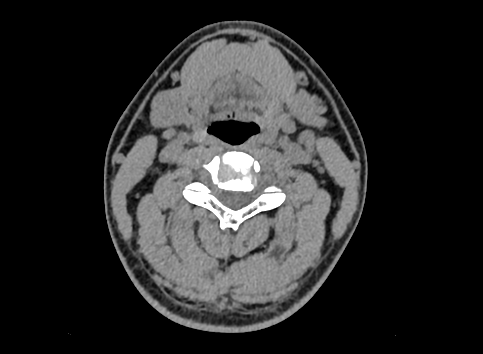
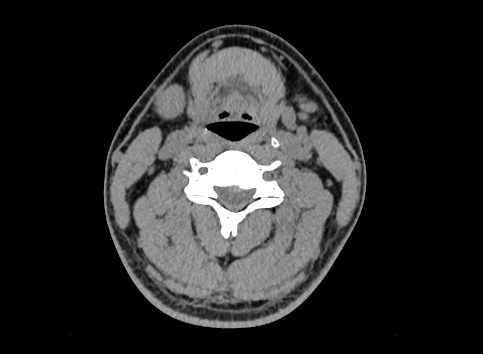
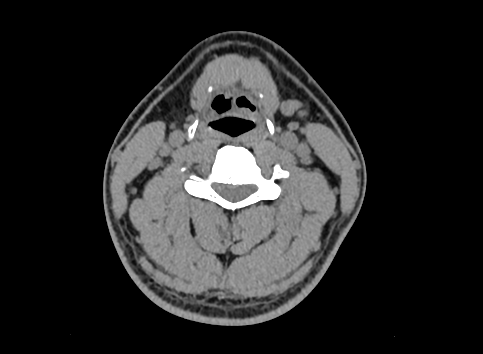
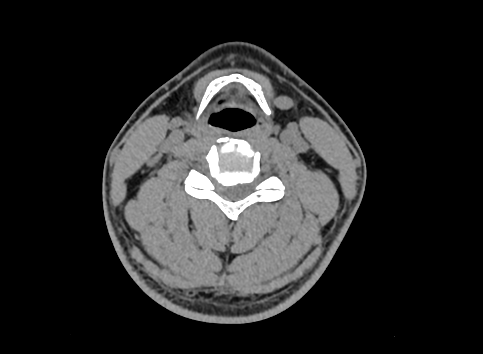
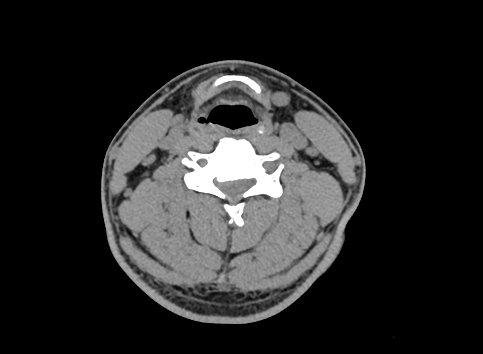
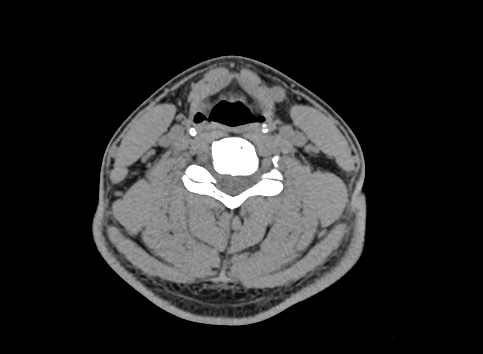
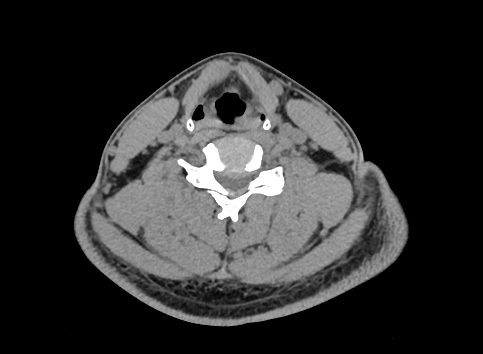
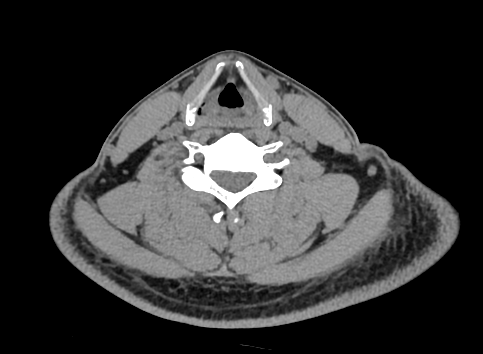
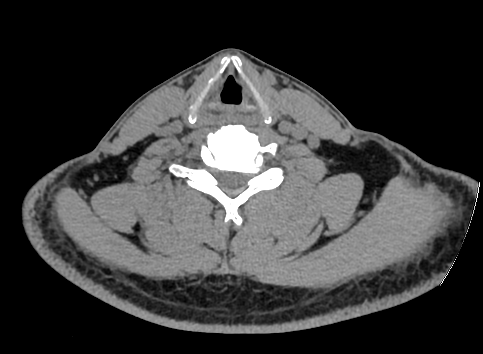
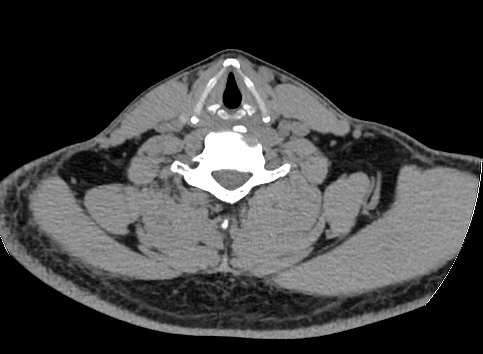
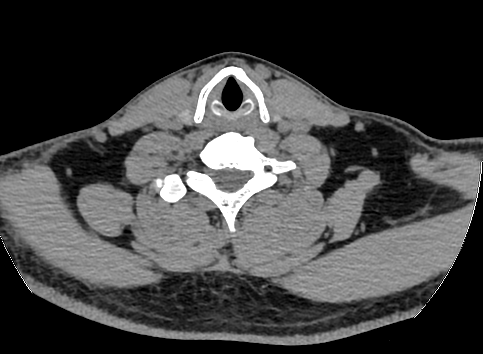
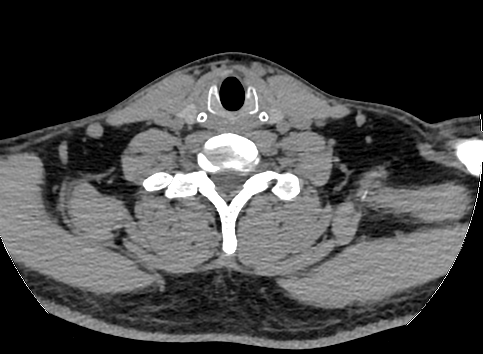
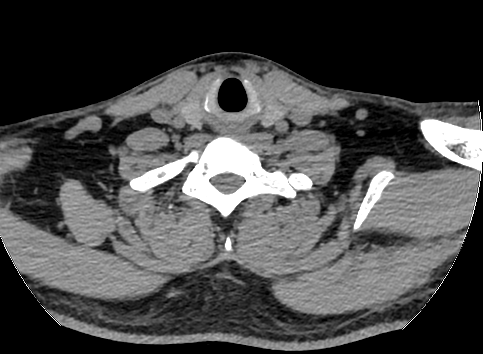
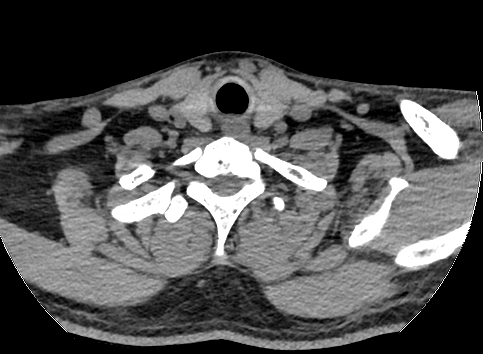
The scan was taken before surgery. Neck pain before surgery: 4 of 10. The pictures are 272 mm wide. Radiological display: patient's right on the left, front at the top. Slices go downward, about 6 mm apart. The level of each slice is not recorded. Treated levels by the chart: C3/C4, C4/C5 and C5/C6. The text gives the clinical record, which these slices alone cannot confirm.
{"study": "transverse CT", "clinical_diagnosis": "cervical spondylosis", "operation": "combined ACDF and ACCF"}